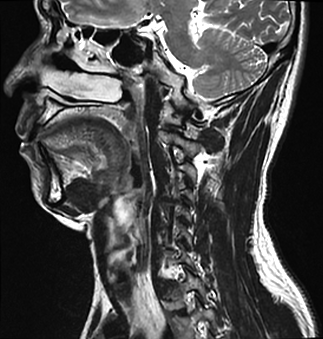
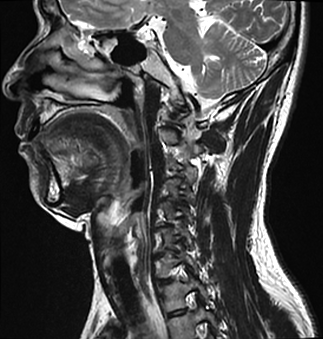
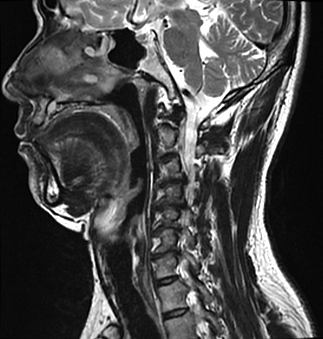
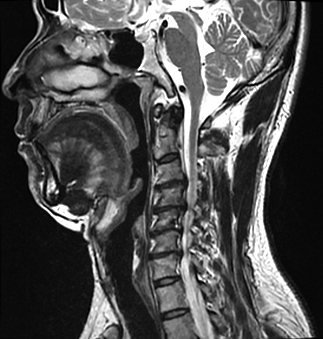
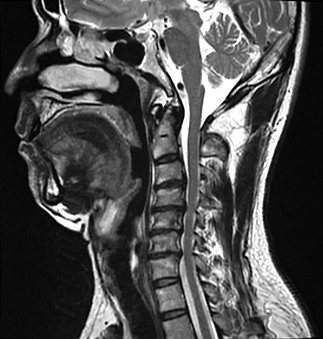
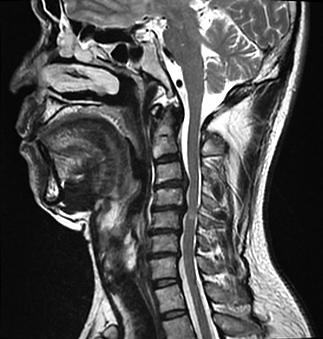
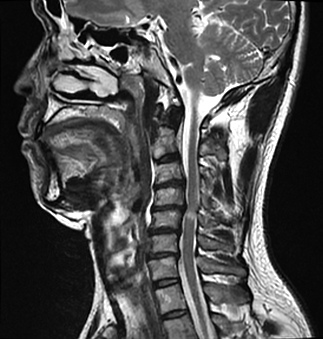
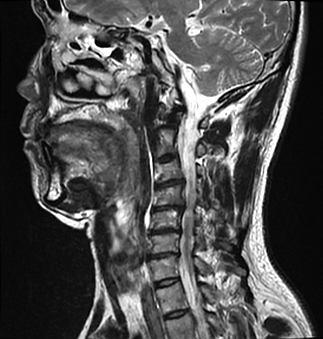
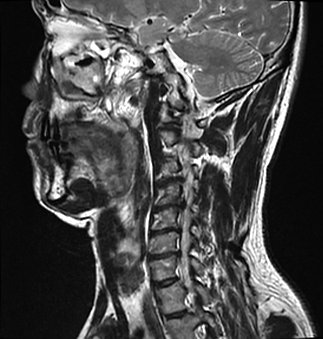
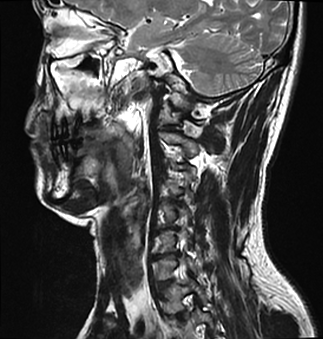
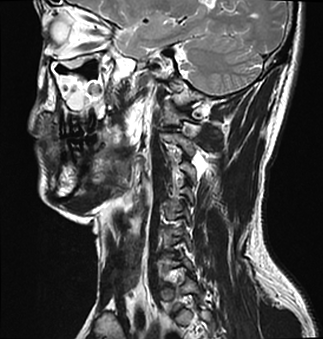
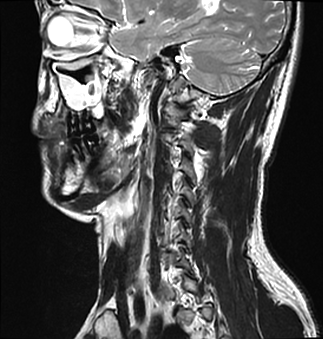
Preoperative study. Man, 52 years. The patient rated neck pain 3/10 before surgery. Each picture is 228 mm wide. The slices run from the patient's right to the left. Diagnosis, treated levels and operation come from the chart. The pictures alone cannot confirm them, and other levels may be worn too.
{"study": "sagittal T2-weighted MRI", "clinical_diagnosis": "cervical spondylosis", "levels": ["C4-5"], "operation": "anterior cervical discectomy and fusion (ACDF)"}